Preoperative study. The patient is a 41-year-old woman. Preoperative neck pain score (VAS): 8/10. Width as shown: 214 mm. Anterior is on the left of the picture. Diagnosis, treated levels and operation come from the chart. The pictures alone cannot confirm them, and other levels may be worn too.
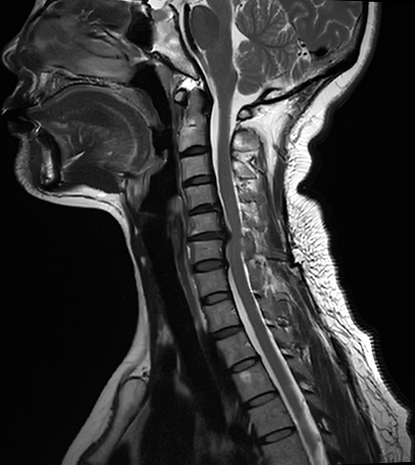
Study: T2-weighted MRI in the sagittal plane of the cervical spine.
The clinical diagnosis was cervical spondylosis. One disc level was treated: C5-C6. Surgery was anterior discectomy and fusion at C5-C6.